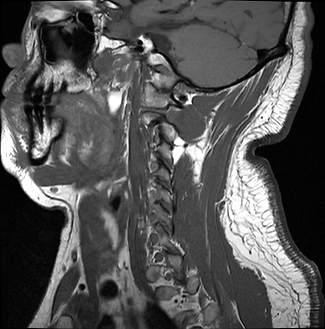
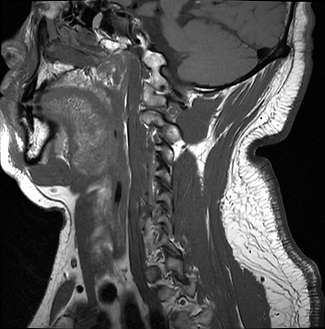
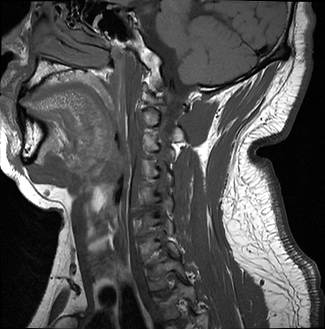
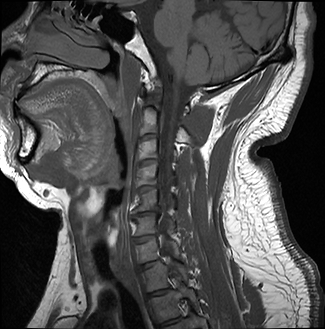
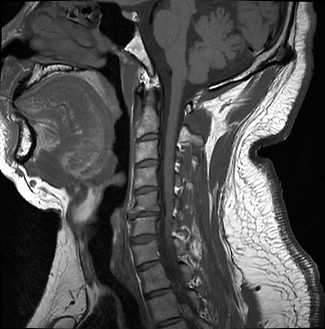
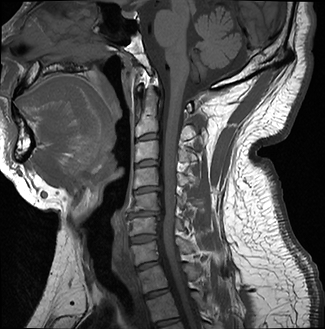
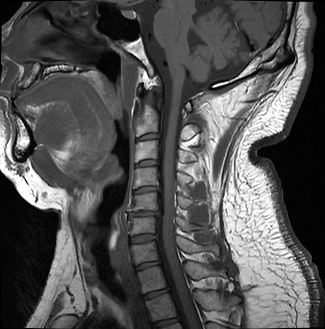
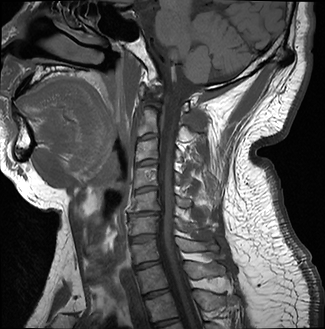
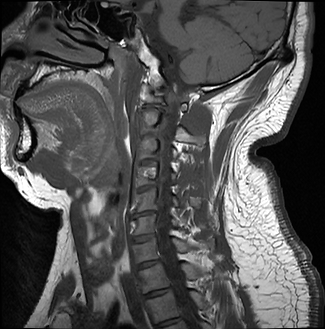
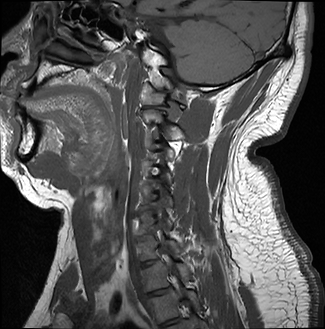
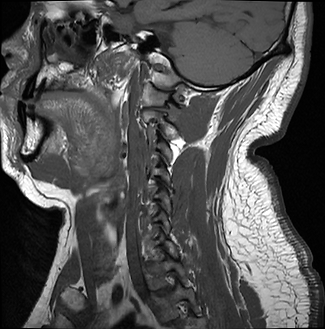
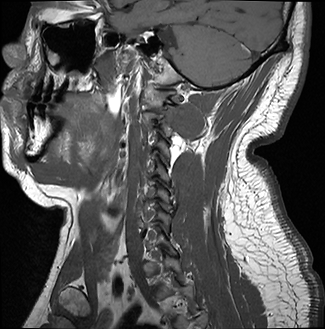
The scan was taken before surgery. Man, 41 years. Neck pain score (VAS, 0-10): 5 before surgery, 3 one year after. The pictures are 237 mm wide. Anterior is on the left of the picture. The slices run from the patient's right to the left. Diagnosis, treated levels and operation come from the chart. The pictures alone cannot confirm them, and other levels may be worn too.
This is a T1-weighted MRI in the sagittal plane of the neck. The patient has cervical spondylosis. The treated level is C5-6. The patient went on to anterior cervical discectomy and fusion (ACDF) at C5-6.